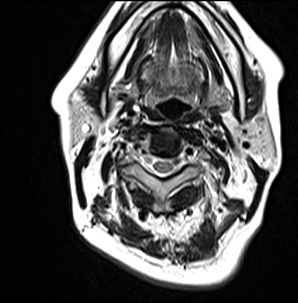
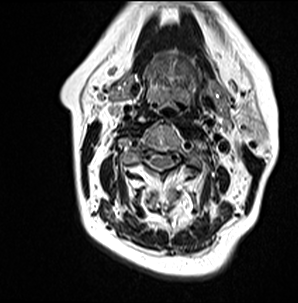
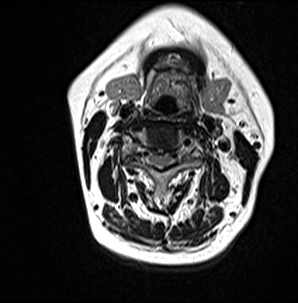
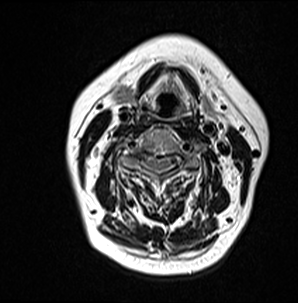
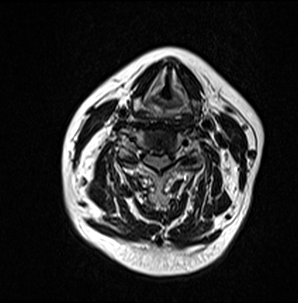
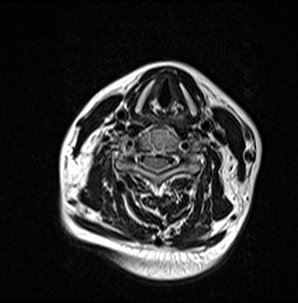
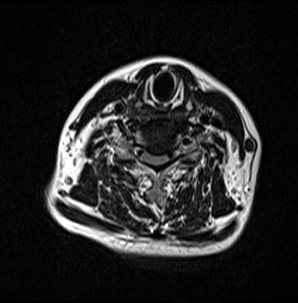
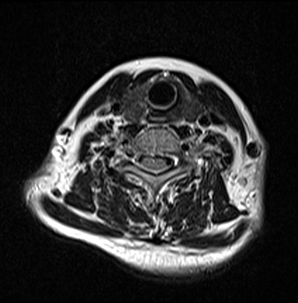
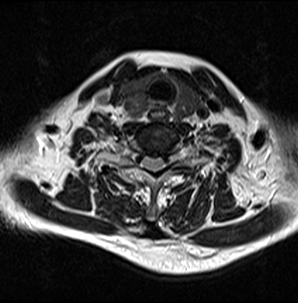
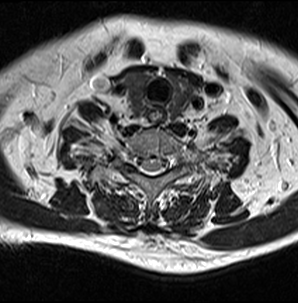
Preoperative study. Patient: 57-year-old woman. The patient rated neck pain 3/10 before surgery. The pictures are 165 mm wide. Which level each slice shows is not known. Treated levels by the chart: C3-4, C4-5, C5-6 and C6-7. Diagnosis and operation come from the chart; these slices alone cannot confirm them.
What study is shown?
Cervical spine, T2-weighted MRI in the axial plane.
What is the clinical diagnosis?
Spondylosis of the cervical spine.
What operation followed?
Surgery was ACDF.